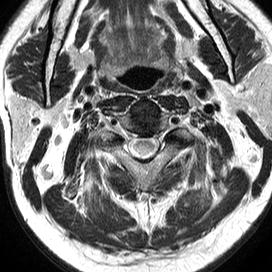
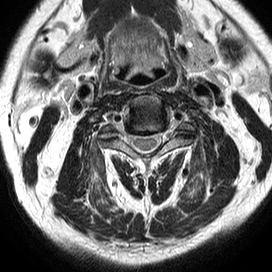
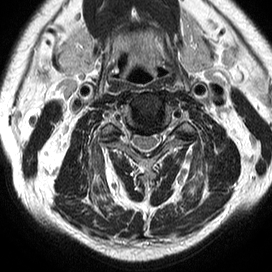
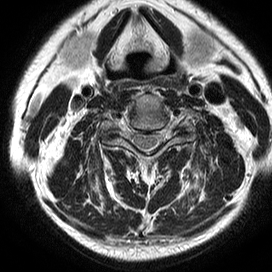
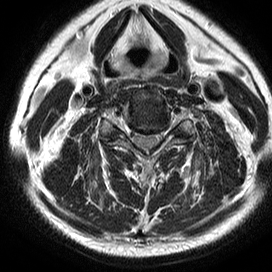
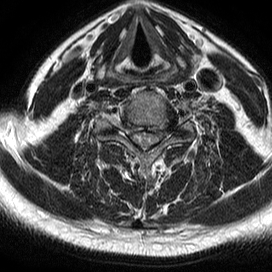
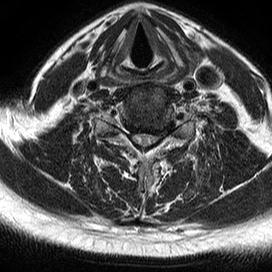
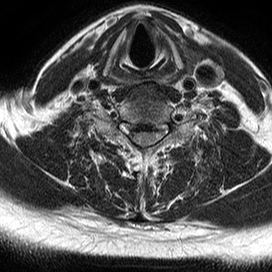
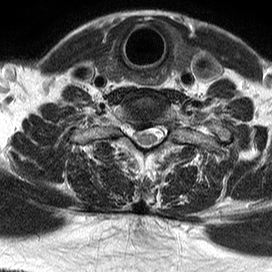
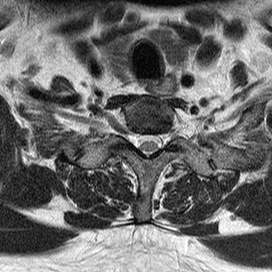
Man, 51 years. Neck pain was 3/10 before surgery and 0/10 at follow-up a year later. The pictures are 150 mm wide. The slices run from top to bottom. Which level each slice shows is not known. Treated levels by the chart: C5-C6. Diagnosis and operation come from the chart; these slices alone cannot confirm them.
Study: T2-weighted MRI in the axial plane of the cervical spine.
The clinical diagnosis was symptomatic cervical spondylosis. Surgery was anterior cervical discectomy and fusion.